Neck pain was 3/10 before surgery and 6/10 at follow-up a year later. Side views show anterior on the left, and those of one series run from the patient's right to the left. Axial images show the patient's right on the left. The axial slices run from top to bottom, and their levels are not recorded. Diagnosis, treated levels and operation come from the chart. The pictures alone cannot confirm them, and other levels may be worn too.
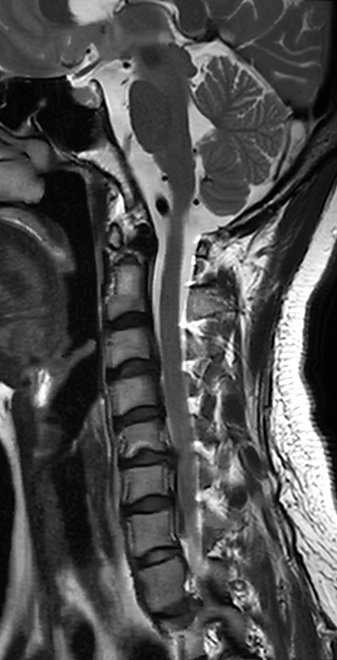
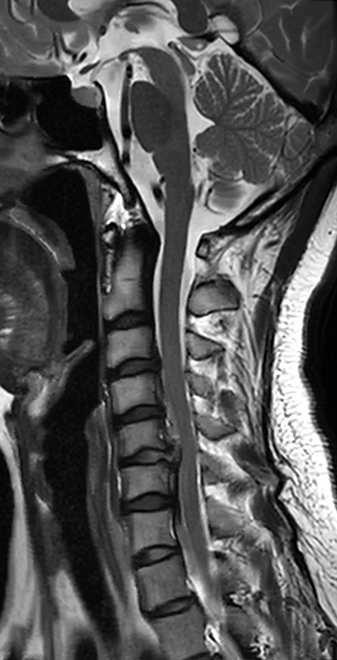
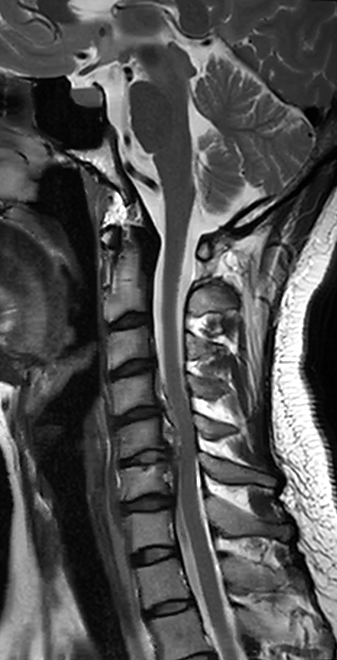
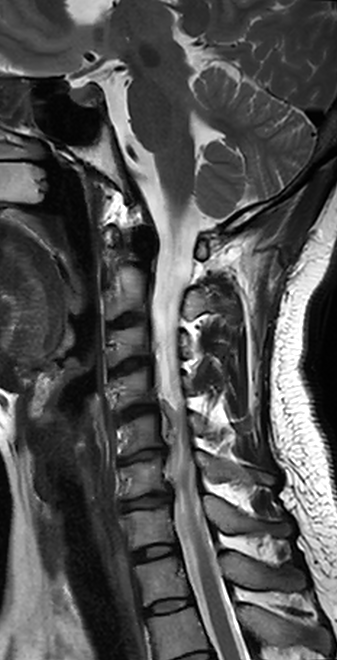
Images 1 to 4: T2-weighted MRI in the sagittal plane.
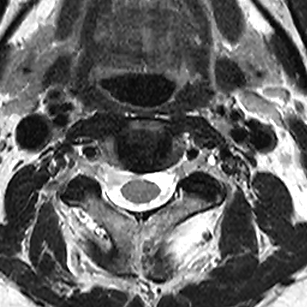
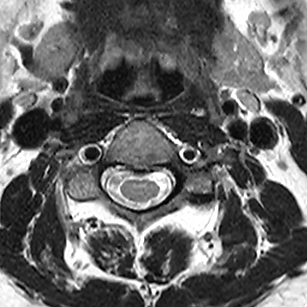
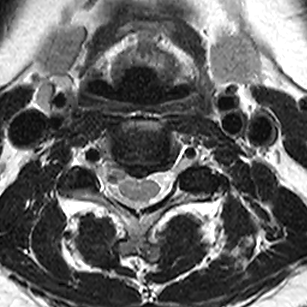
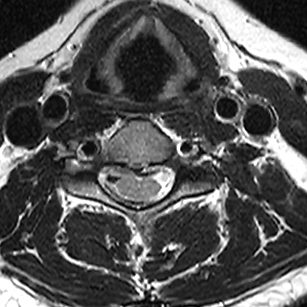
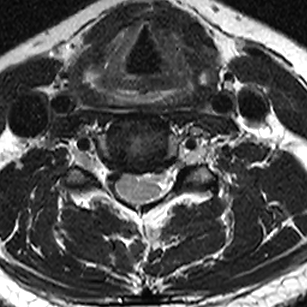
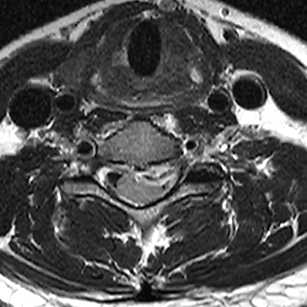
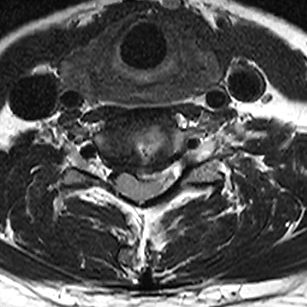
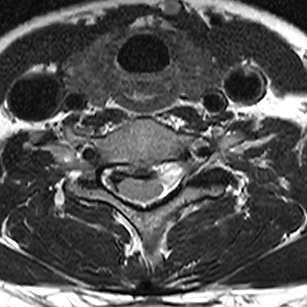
Images 5 to 12: T2-weighted MRI in the axial plane.
Diagnosis: symptomatic cervical spondylosis. Two disc levels were treated: C4-5 and C5-6.